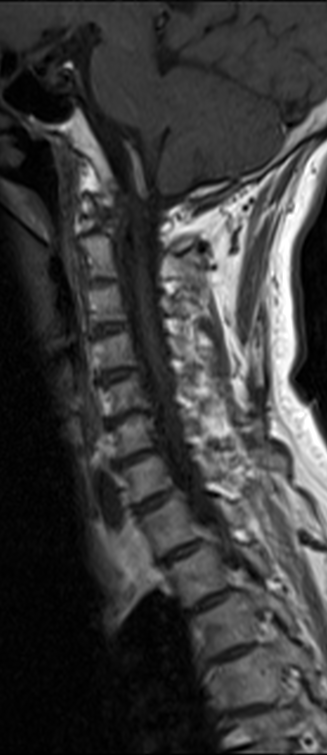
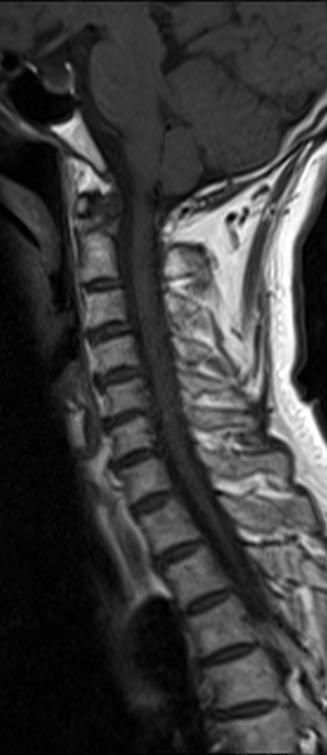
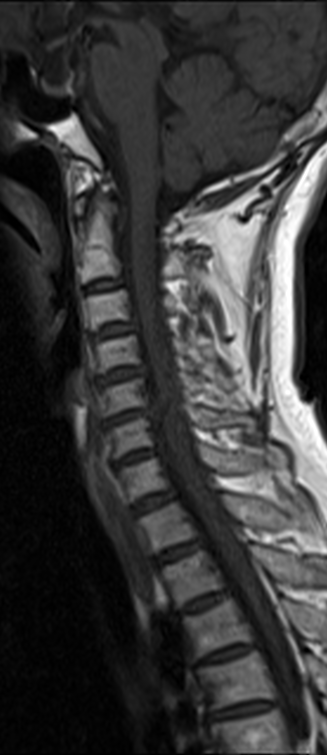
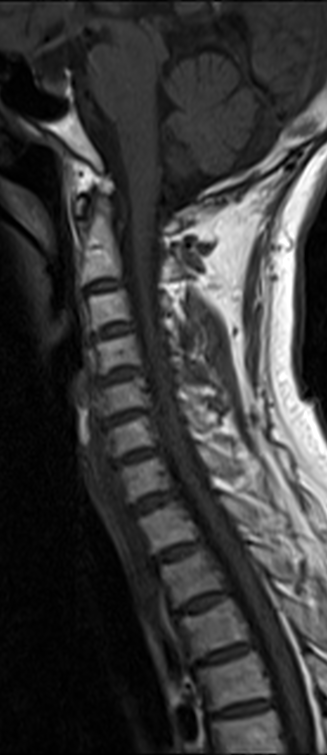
Images 1 to 4: sagittal T1-weighted MRI.
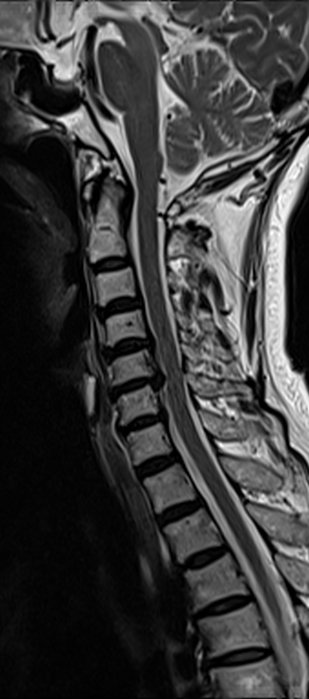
Image 5: T2-weighted MRI in the sagittal plane.
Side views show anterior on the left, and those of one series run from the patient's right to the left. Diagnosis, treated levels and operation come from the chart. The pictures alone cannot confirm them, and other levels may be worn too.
{"study": "cervical spine", "clinical_diagnosis": "cervical spondylosis", "levels": ["C4-5", "C5-6", "C6-7"], "operation": "anterior discectomy and fusion"}